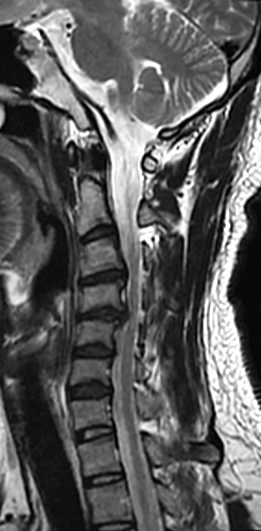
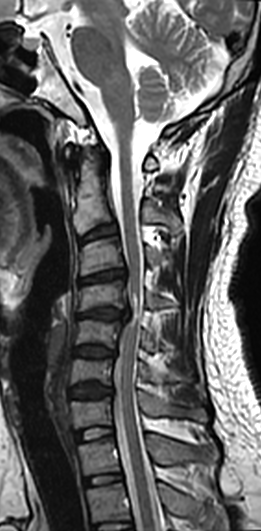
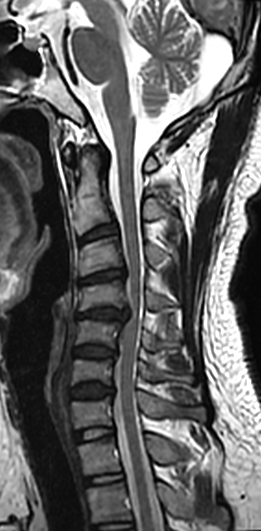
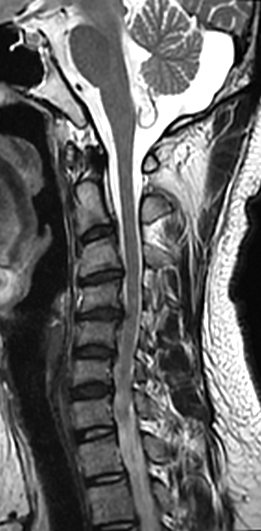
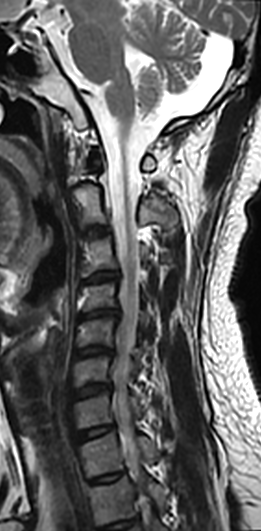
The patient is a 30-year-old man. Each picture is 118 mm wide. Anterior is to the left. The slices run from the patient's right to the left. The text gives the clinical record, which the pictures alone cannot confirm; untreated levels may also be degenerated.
Study: Cervical spine, T2-weighted MRI in the sagittal plane.
Diagnosis: cervical spondylosis. Two disc levels were treated: C3/C4 and C4/C5. Treatment: ACDF, C3/C4 and C4/C5.